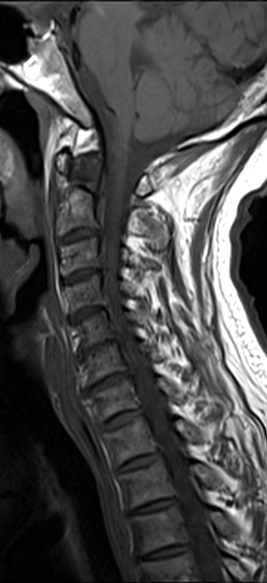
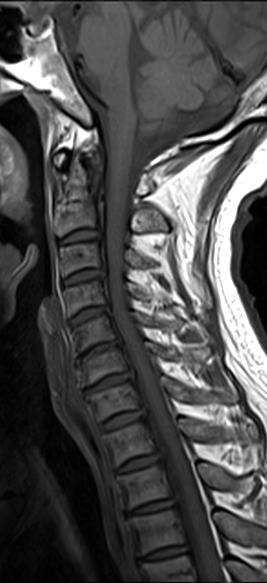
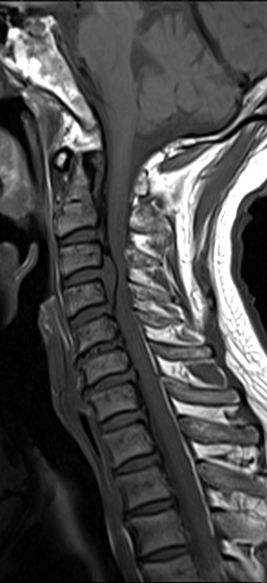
Images 1 to 3: T1-weighted MRI in the sagittal plane.
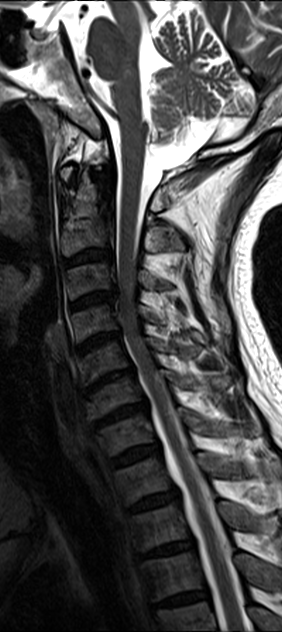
Image 4: sagittal T2 MRI.
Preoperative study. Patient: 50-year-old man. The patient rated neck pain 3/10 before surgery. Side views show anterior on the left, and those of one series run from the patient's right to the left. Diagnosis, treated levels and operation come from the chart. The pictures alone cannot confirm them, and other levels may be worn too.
- Diagnosis: cervical spondylosis.
- The levels chosen for surgery are C4/C5, C5/C6 and C6/C7.
- Surgery was combined ACDF and ACCF at C4/C5, C5/C6 and C6/C7.